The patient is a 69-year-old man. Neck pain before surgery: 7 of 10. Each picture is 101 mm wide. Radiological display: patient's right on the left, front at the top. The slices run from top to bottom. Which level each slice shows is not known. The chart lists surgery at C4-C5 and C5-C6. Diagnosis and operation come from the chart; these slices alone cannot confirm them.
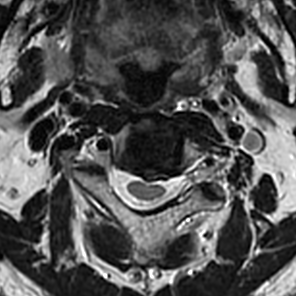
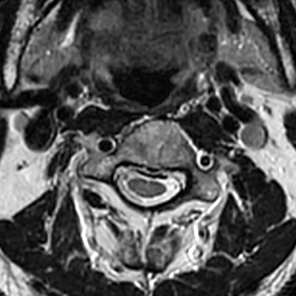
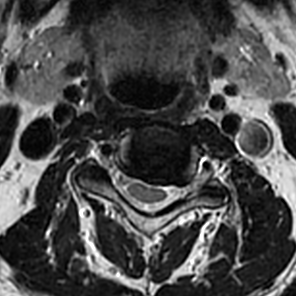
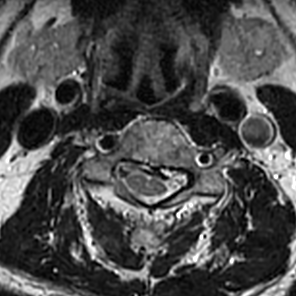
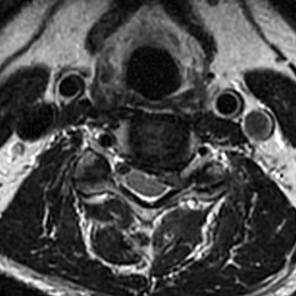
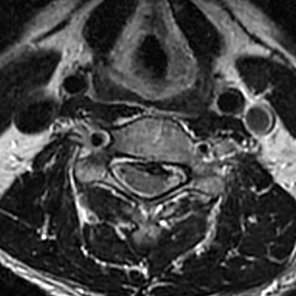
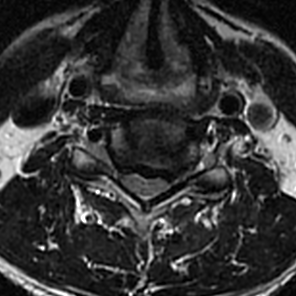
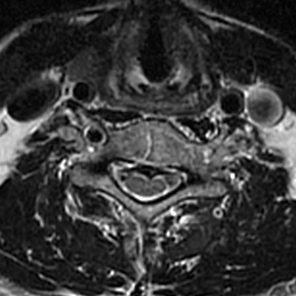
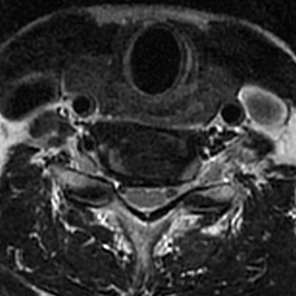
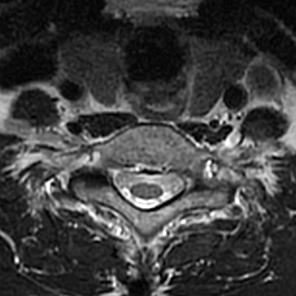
{"study": "transverse T2 MRI", "clinical_diagnosis": "spondylosis of the cervical spine", "operation": "anterior discectomy and fusion"}